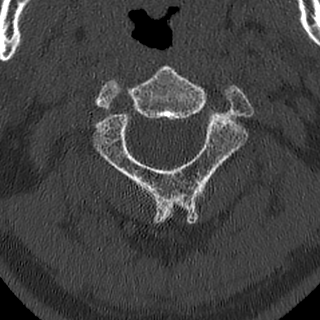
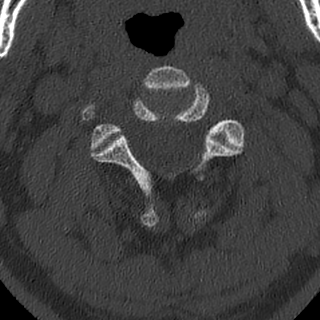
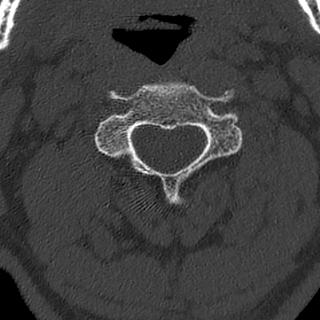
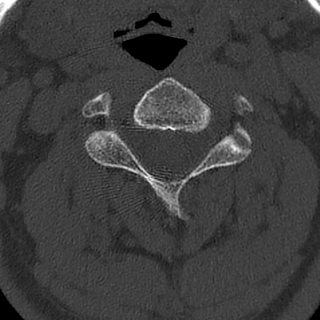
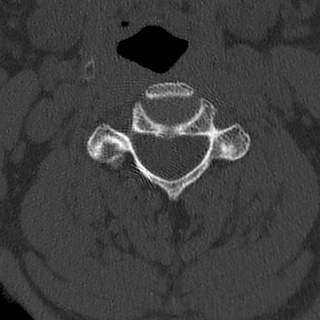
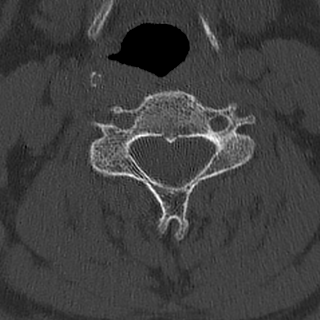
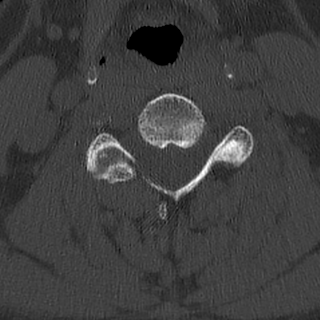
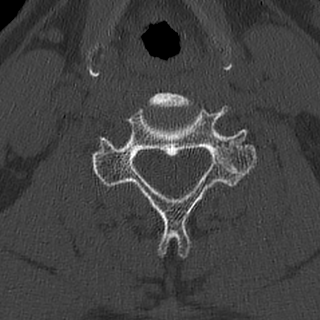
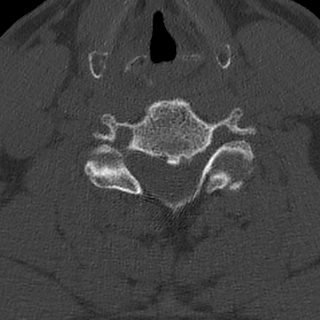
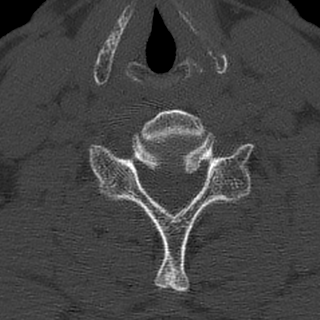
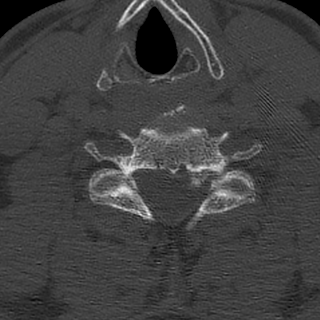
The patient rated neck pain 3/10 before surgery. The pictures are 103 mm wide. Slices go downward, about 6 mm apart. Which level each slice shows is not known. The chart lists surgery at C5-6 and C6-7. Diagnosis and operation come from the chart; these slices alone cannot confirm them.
- Axial CT in a bone window of the cervical spine.
- The patient has cervical spondylosis.
- Treatment: anterior cervical discectomy and fusion (ACDF).